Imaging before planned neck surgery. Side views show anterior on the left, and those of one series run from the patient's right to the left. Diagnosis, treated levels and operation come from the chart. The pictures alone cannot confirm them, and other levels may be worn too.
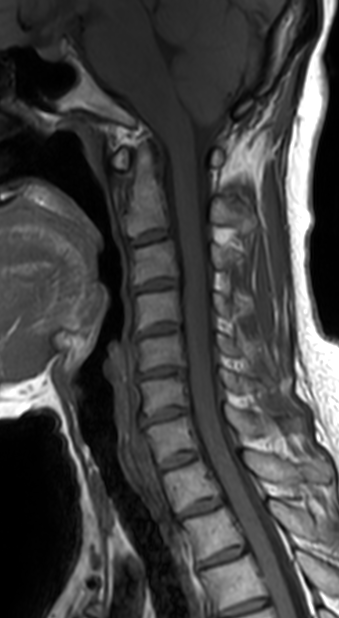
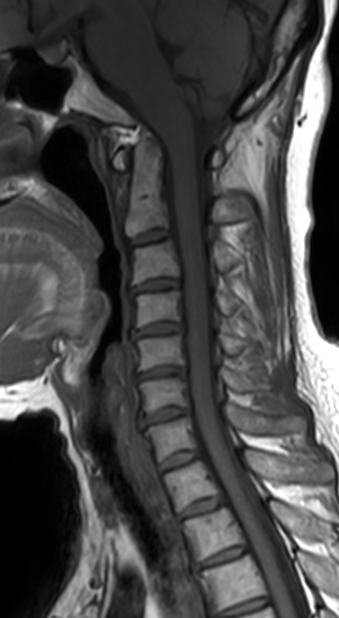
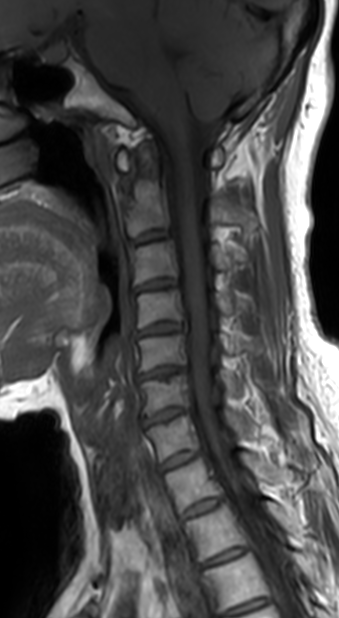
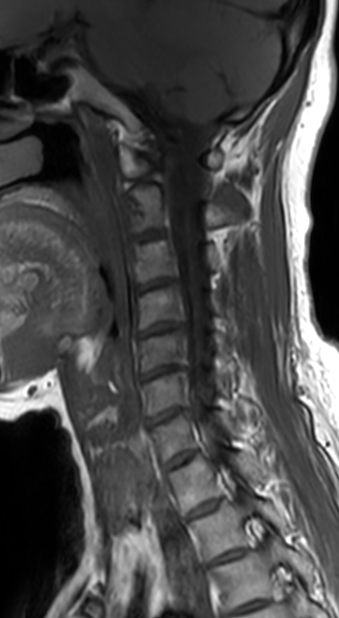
Images 1 to 4: sagittal T1-weighted MRI.
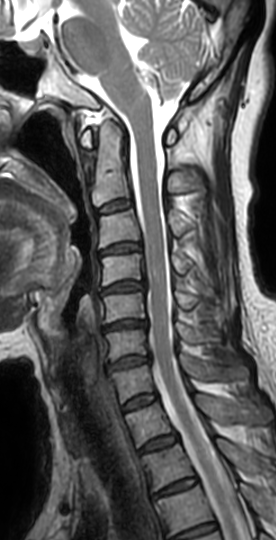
Image 5: sagittal T2-weighted MRI.
{"study": "cervical spine", "clinical_diagnosis": "spondylosis of the cervical spine", "levels": ["C4-5"], "operation": "anterior cervical discectomy and fusion"}